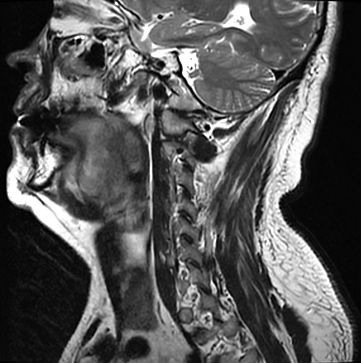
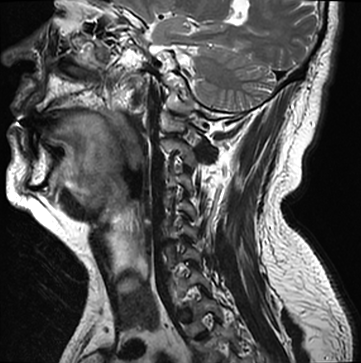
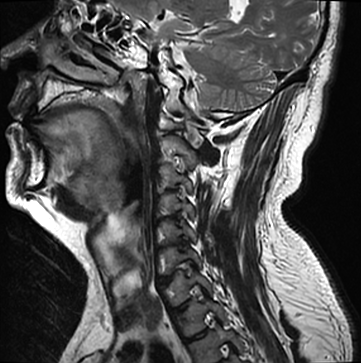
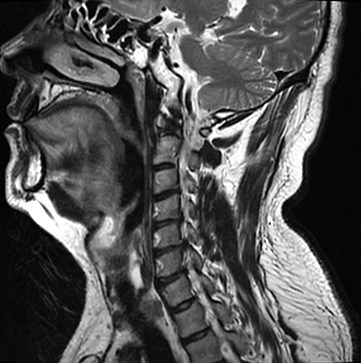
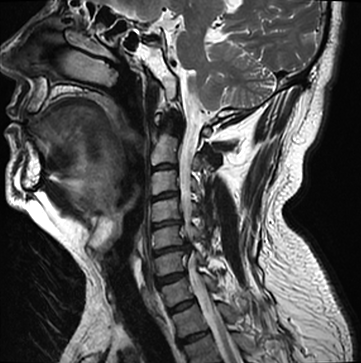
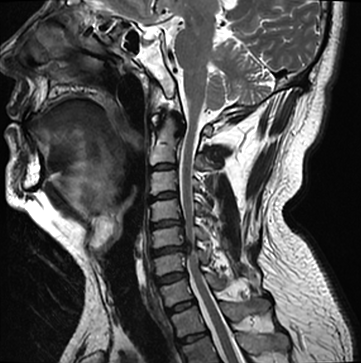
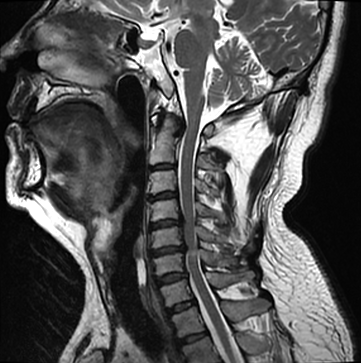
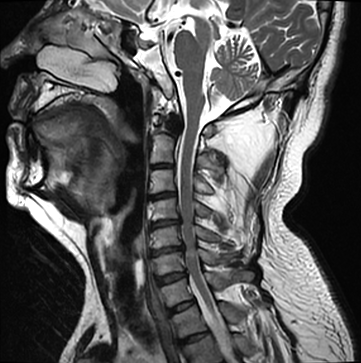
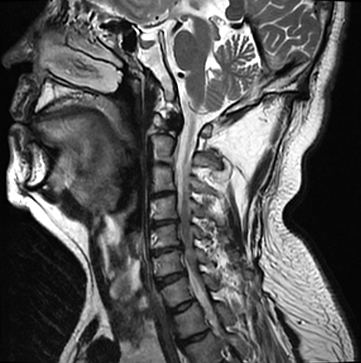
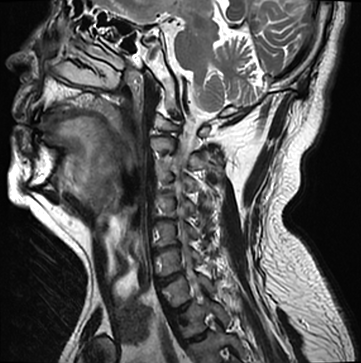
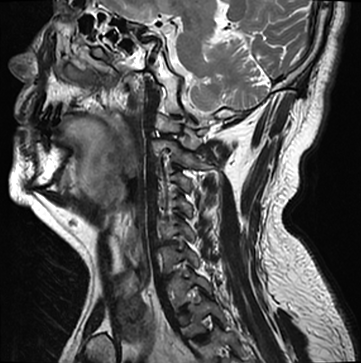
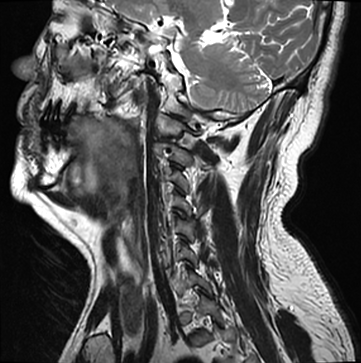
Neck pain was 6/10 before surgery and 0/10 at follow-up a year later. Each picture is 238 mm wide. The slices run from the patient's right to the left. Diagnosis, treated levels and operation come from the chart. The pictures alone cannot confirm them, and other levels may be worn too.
Study: Cervical spine, sagittal T2-weighted MRI.
The patient has spondylosis of the cervical spine. Surgery treated C4/C5 and C5/C6. Treatment: anterior discectomy and fusion, C4/C5 and C5/C6.